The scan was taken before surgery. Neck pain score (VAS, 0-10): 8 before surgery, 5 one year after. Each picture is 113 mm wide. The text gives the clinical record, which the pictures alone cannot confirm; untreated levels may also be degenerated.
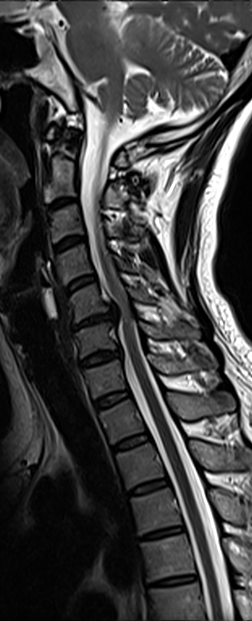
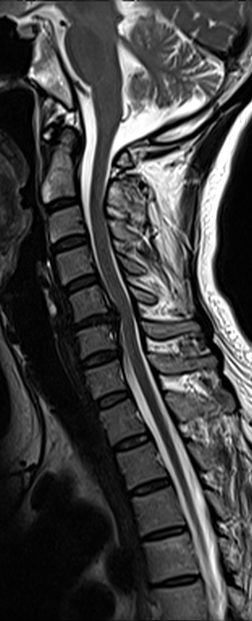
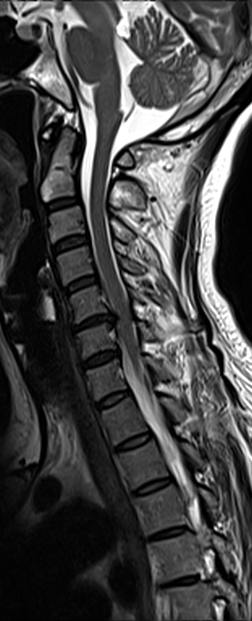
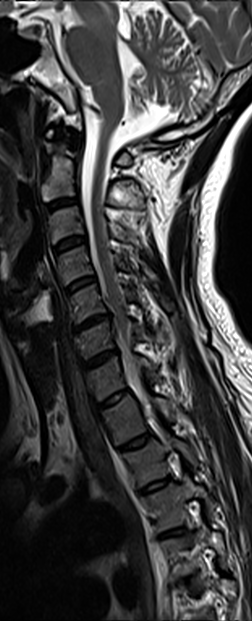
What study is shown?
Cervical spine, T2-weighted MRI in the sagittal plane.
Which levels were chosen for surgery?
C5-C6.
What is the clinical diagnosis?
Cervical spondylosis.
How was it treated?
Surgery was anterior discectomy and fusion at C5-C6.